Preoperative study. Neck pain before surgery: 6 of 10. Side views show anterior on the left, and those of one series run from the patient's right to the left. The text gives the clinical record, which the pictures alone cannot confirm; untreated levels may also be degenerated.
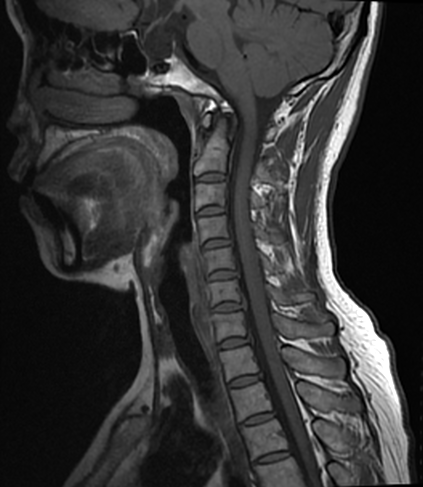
Image 1: sagittal T1-weighted MRI.
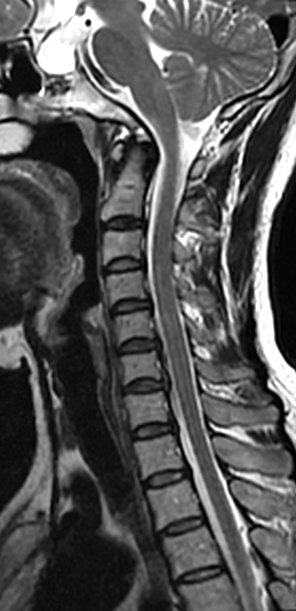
Image 2: sagittal T2-weighted MRI.
- The patient has spondylosis of the cervical spine.
- Two disc levels were treated: C5-6 and C6-7.
- Treatment: anterior cervical discectomy and fusion, C5-6 and C6-7.